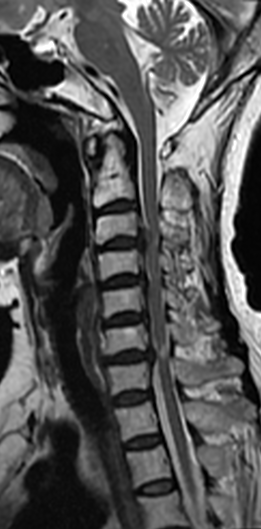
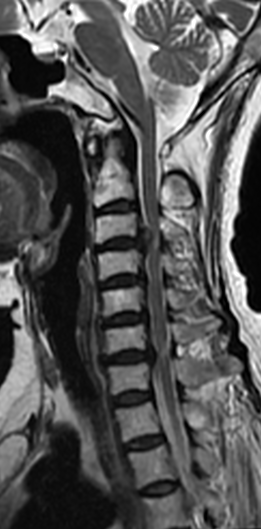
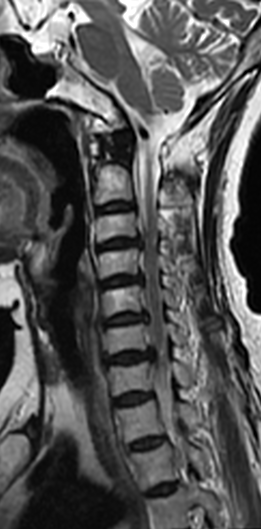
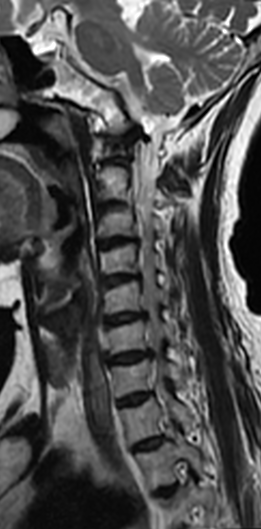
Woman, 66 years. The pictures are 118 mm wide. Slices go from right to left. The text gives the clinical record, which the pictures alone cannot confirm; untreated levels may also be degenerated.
- Cervical spine, sagittal T2-weighted MRI.
- The patient has cervical spondylosis.
- The levels chosen for surgery are C3-4 and C6-7.
- The patient went on to anterior cervical discectomy and fusion at C3-4 and C6-7.